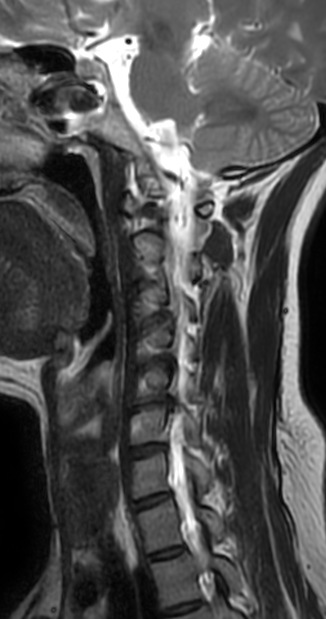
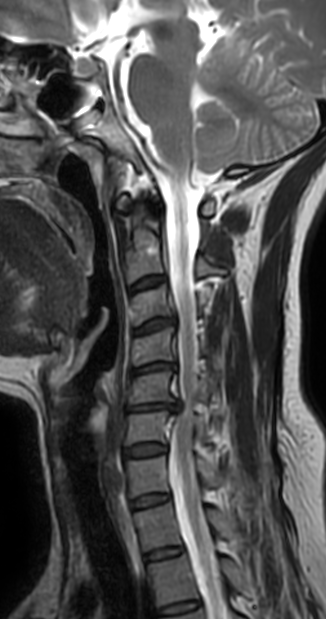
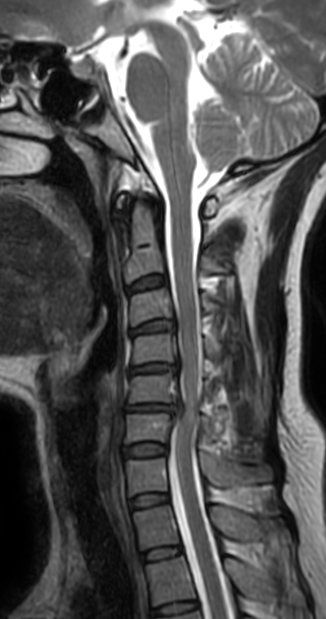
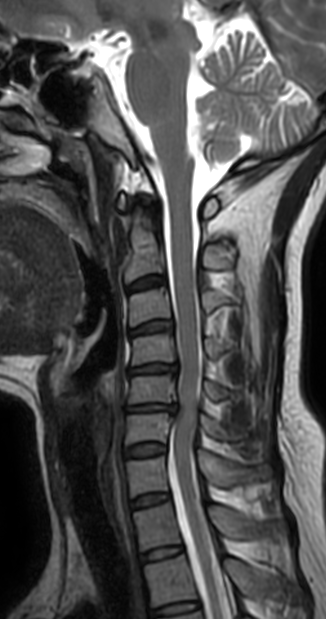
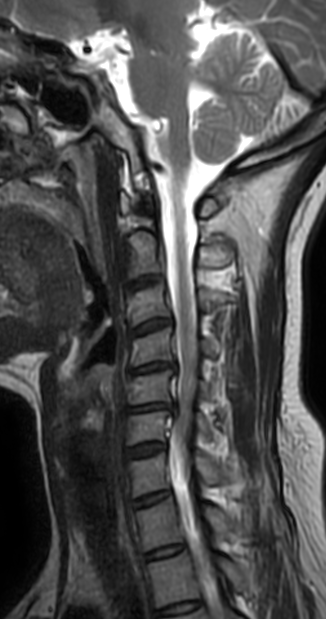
Images 1 to 5: sagittal T2-weighted MRI.
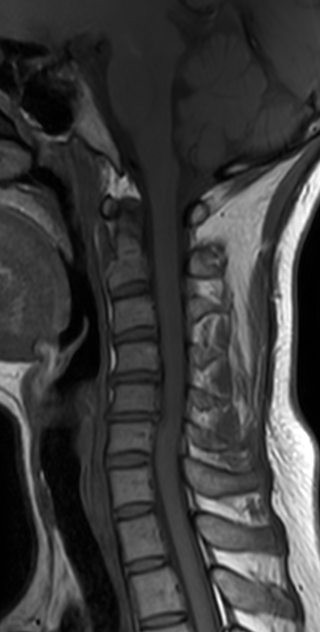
Image 6: sagittal T1 MRI.
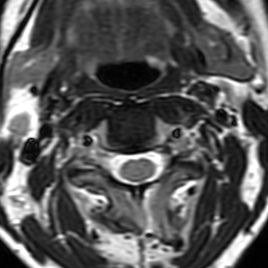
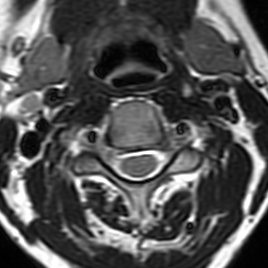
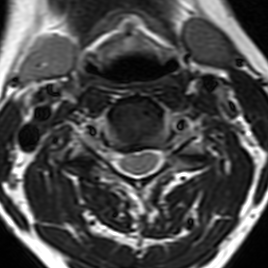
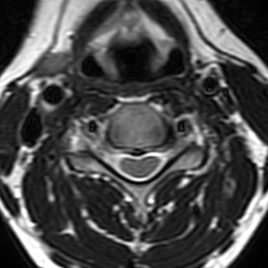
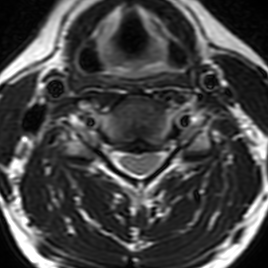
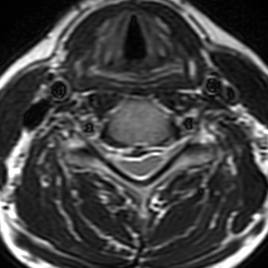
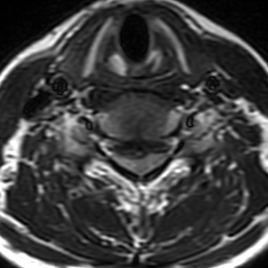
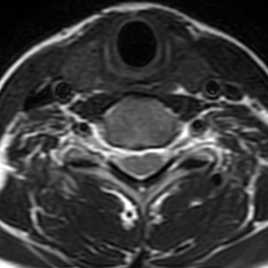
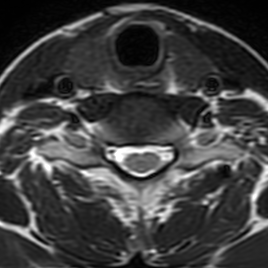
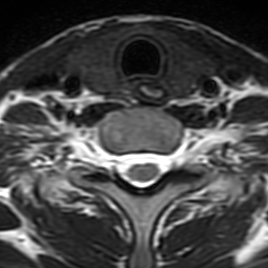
Images 7 to 16: T2-weighted MRI in the axial plane.
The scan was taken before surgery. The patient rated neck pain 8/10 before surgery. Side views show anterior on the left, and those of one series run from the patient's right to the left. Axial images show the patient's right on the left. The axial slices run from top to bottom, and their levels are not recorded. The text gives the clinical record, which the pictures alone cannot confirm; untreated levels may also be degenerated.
Clinical diagnosis: mixed cervical spondylotic myelopathy and radiculopathy. Two disc levels were treated: C4/C5 and C5/C6.